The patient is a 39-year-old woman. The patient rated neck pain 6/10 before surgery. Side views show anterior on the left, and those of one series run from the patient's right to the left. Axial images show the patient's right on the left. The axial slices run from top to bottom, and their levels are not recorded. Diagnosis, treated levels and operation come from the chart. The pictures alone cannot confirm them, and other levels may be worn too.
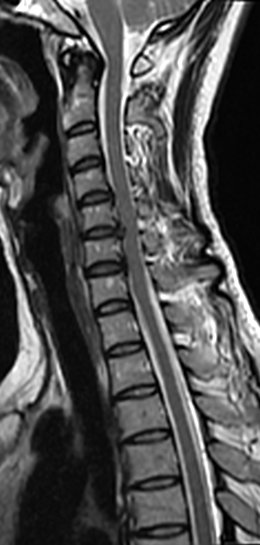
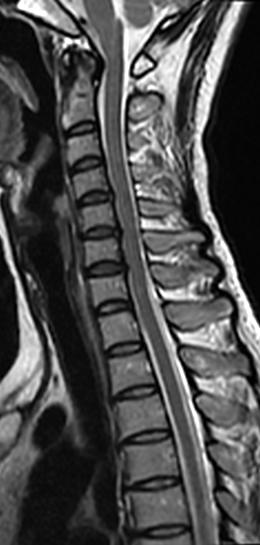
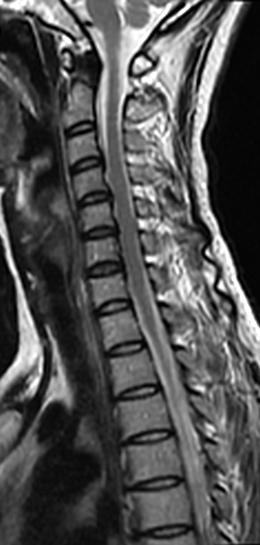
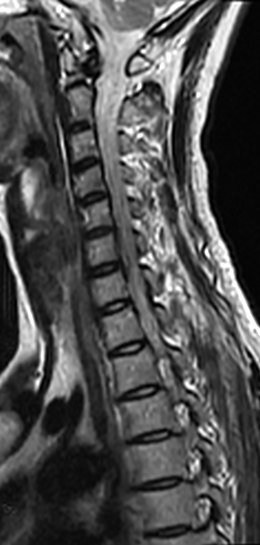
Images 1 to 4: sagittal T2 MRI.
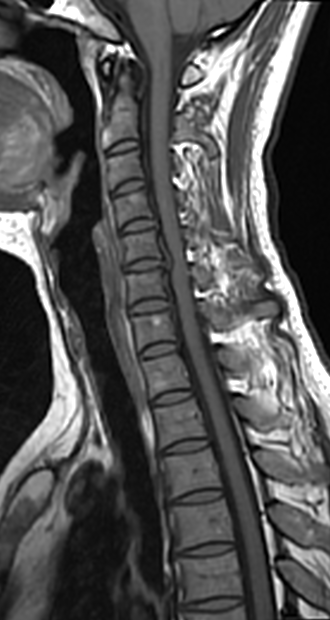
Image 5: sagittal T1 MRI.
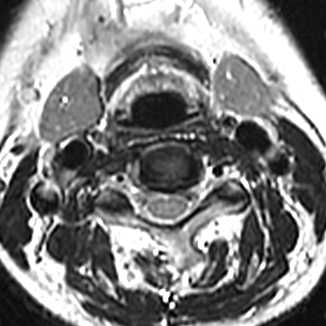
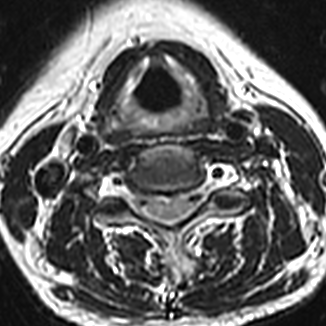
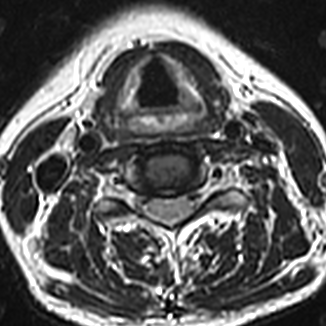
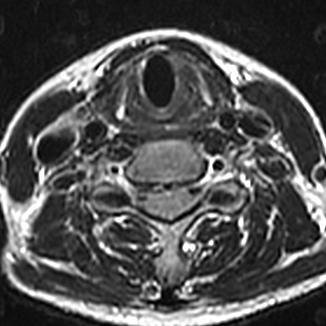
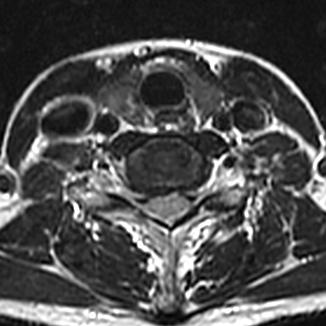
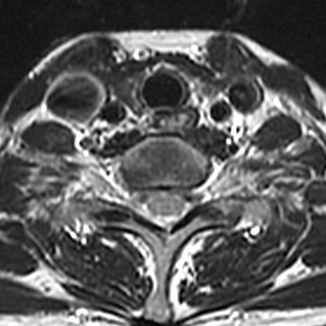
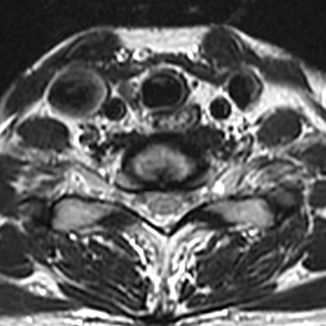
Images 6 to 12: axial T2-weighted MRI.
{"study": "cervical spine", "clinical_diagnosis": "spondylosis of the cervical spine", "levels": ["C5-6"], "operation": "anterior cervical discectomy and fusion (ACDF)"}